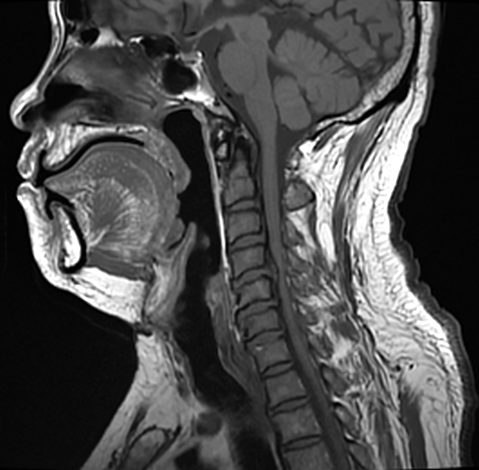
Image 1: T1-weighted MRI in the sagittal plane.
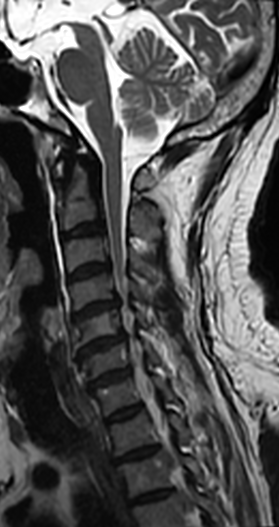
Image 2: sagittal T2-weighted MRI.
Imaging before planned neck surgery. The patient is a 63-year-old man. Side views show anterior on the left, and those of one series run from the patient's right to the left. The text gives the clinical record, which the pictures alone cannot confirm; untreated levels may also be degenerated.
Clinical diagnosis: spondylosis of the cervical spine. Two disc levels were treated: C4-5 and C5-6. Treatment: anterior cervical corpectomy and fusion of C5 (C4-5 and C5-6).